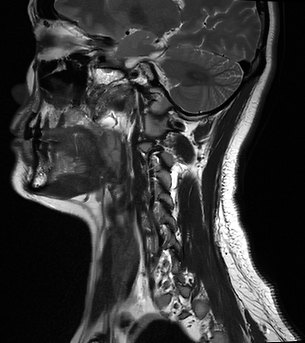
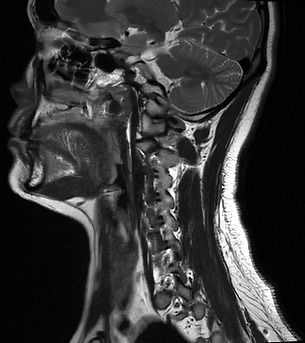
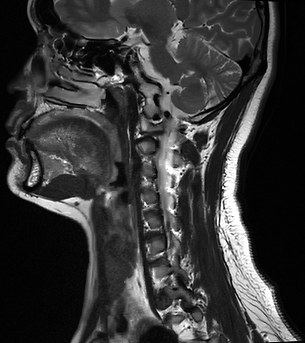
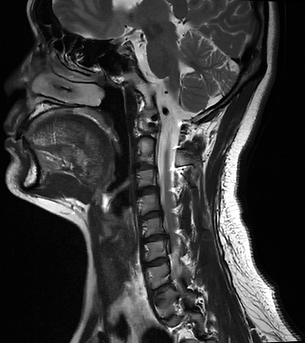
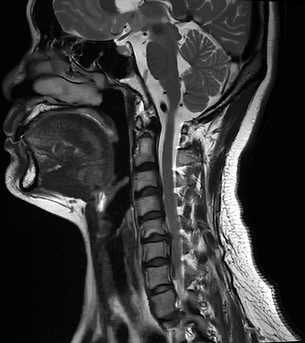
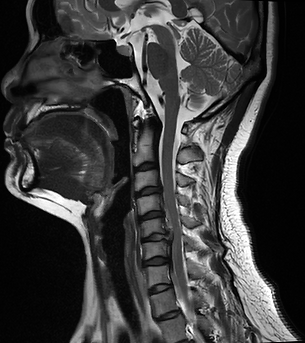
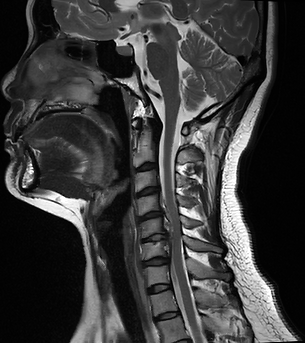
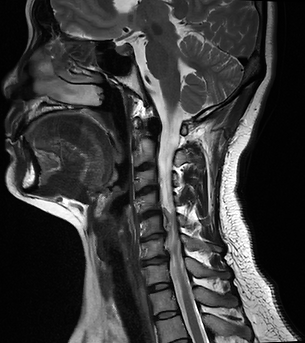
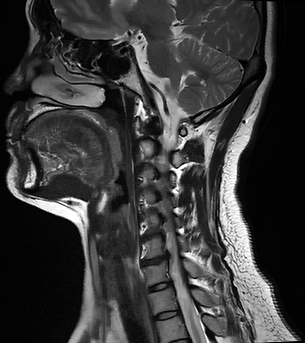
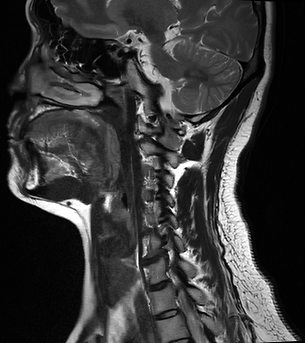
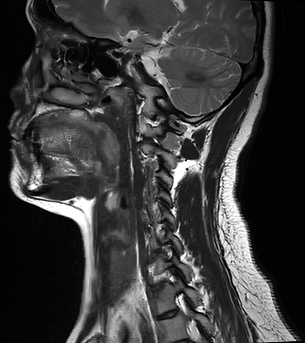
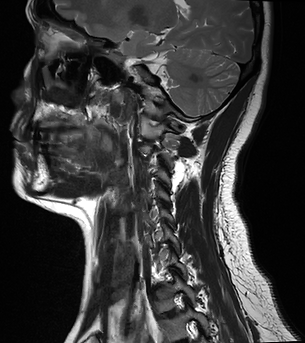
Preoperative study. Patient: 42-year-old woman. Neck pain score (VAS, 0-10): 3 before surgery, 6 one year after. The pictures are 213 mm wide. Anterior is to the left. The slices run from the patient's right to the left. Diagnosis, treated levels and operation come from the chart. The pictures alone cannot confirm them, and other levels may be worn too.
This is a T2-weighted MRI in the sagittal plane of the neck. Diagnosis: cervical spondylosis. The treated levels are C4/C5 and C5/C6.